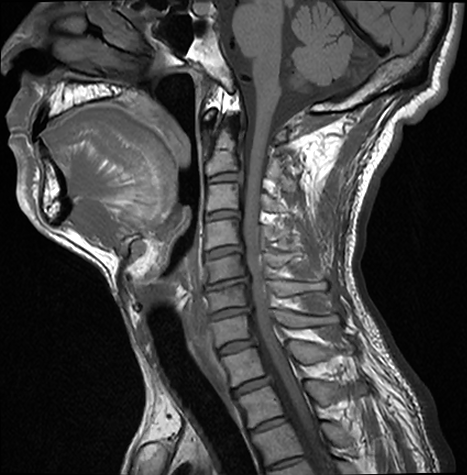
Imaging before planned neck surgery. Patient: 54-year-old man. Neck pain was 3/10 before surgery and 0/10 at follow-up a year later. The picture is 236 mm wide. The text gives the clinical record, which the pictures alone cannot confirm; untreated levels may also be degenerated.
- Sagittal T1 MRI of the cervical spine.
- Clinical diagnosis: spondylosis of the cervical spine.
- Three disc levels were treated: C4-5, C5-6 and C6-7.
- Surgery was anterior cervical discectomy and fusion at C4-5, C5-6 and C6-7.